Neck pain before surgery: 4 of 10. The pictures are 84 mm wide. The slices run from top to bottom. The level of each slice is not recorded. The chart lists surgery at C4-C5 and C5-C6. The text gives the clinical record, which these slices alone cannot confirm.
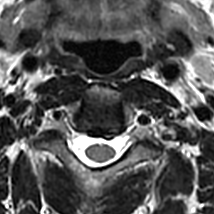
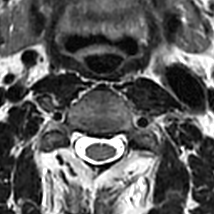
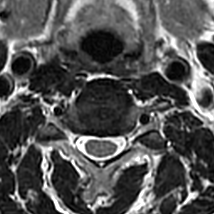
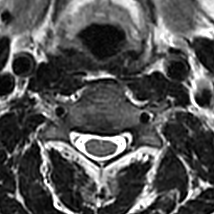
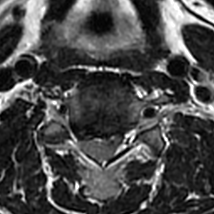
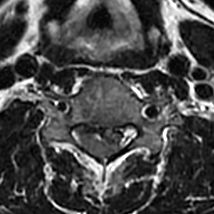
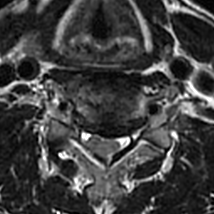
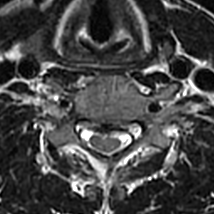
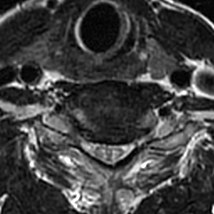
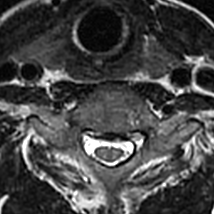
Cervical spine, T2-weighted MRI in the axial plane. The patient has cervical spondylosis with both myelopathy and radiculopathy. The patient went on to anterior corpectomy and fusion.